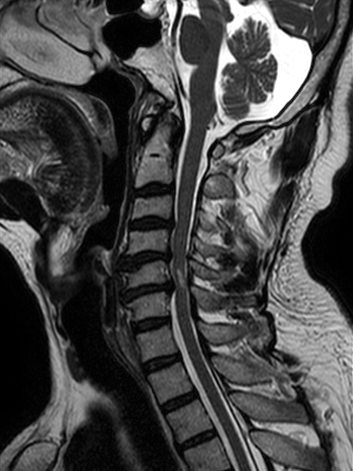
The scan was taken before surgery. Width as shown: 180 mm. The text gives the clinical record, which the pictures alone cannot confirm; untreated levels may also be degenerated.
This is a T2-weighted MRI in the sagittal plane of the neck. The clinical diagnosis was spondylosis of the cervical spine. The level chosen for surgery is C5/C6. Surgery was anterior cervical discectomy and fusion at C5/C6.